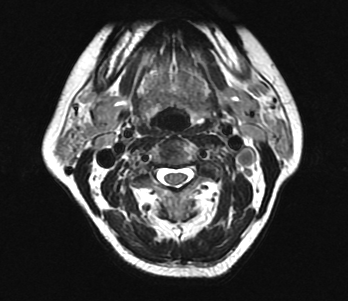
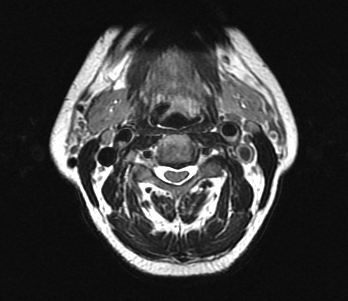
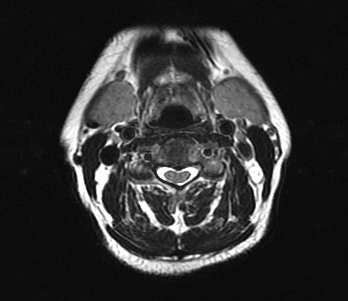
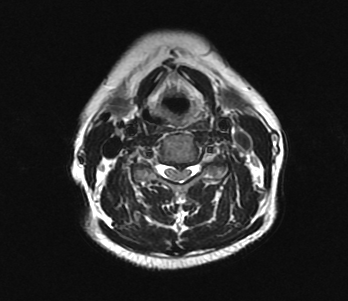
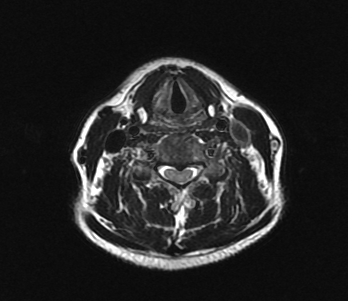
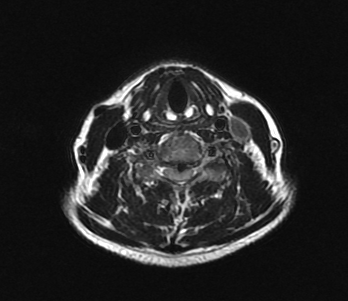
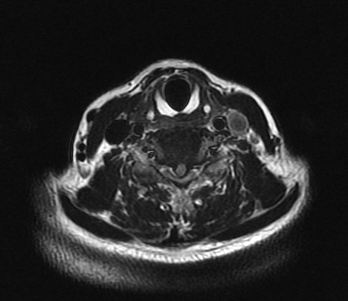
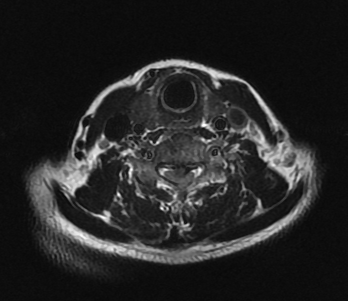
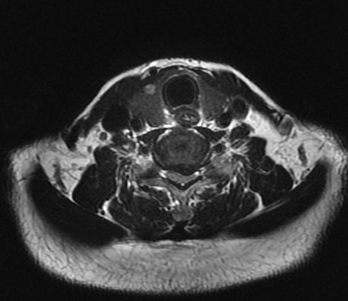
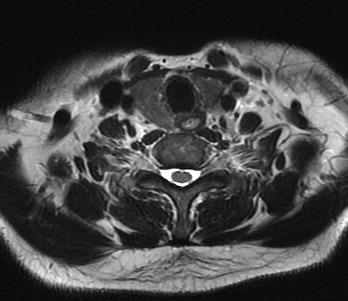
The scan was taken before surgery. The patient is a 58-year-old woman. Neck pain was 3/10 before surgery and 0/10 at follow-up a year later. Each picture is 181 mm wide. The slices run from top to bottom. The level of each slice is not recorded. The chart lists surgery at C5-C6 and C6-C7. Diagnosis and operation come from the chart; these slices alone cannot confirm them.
This is a T2-weighted MRI in the axial plane of the neck. The patient has symptomatic cervical spondylosis. Treatment: anterior corpectomy and fusion.